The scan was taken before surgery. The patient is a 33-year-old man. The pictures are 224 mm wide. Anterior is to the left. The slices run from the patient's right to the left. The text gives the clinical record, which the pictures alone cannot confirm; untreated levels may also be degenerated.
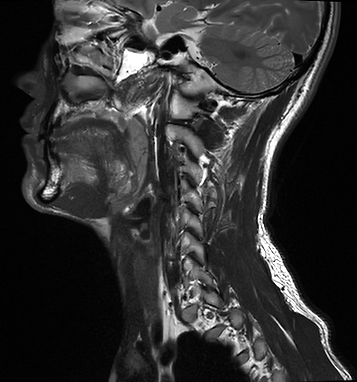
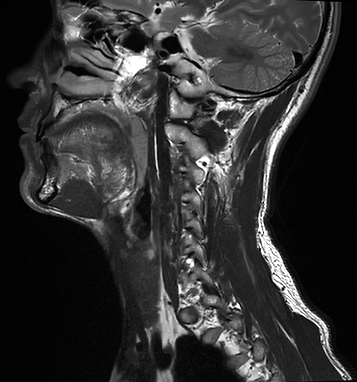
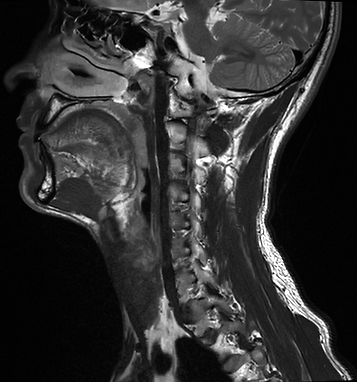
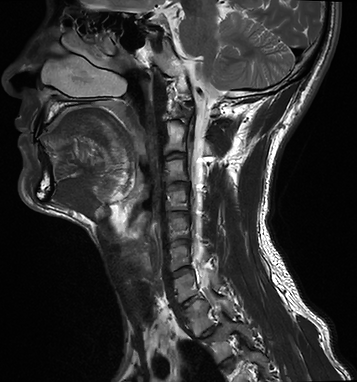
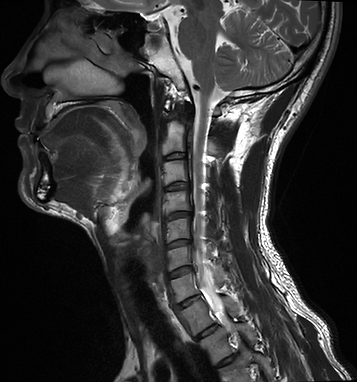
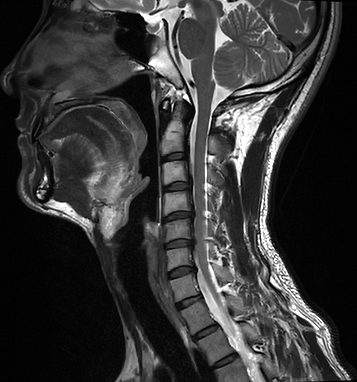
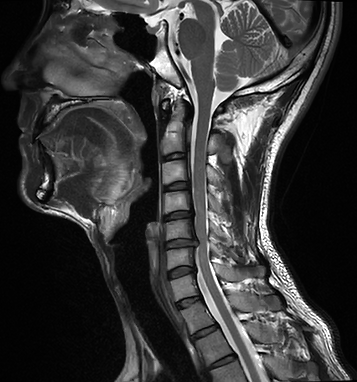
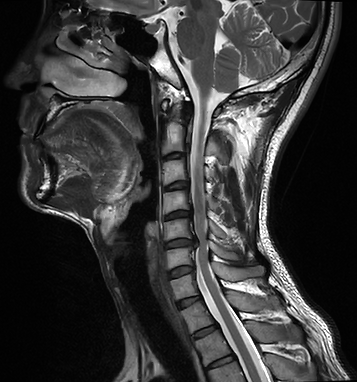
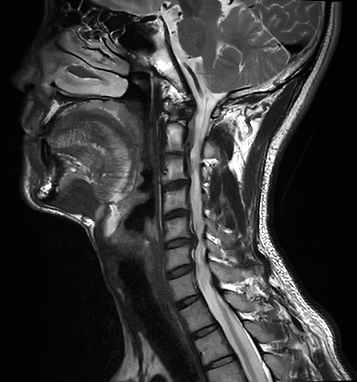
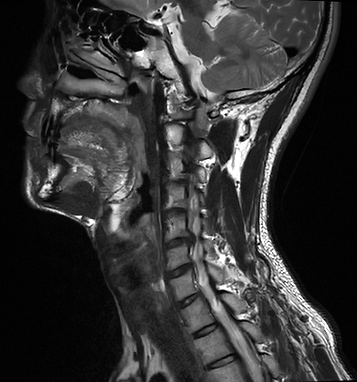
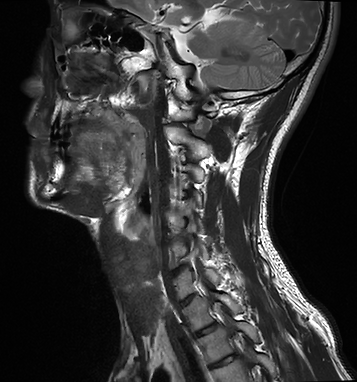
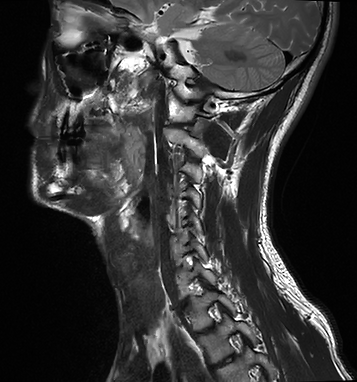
- Cervical spine, sagittal T2 MRI.
- Clinical diagnosis: symptomatic cervical spondylosis.
- The level chosen for surgery is C5/C6.
- Treatment: anterior cervical discectomy and fusion, C5/C6.